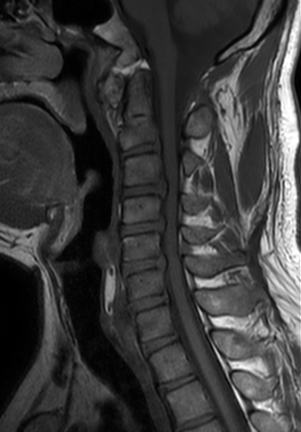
Image 1: sagittal T1-weighted MRI.
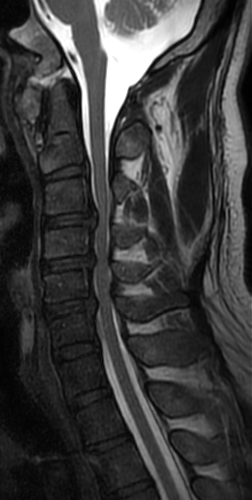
Image 2: T2-weighted MRI in the sagittal plane.
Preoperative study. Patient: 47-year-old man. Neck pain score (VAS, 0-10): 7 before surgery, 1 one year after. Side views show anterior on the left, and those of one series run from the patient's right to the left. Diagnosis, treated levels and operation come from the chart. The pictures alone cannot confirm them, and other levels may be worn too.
The patient has spondylosis of the cervical spine. The levels chosen for surgery are C3/C4, C4/C5 and C5/C6. The patient went on to anterior cervical discectomy and fusion at C3/C4, C4/C5 and C5/C6.